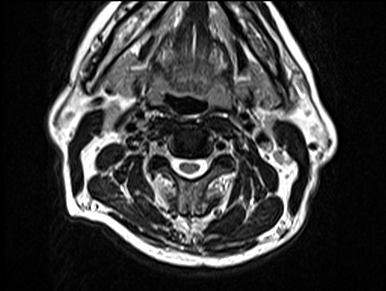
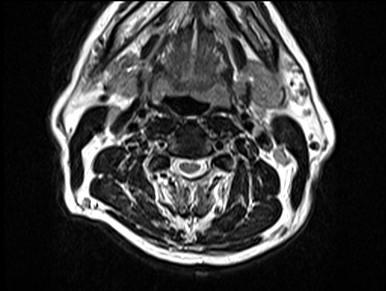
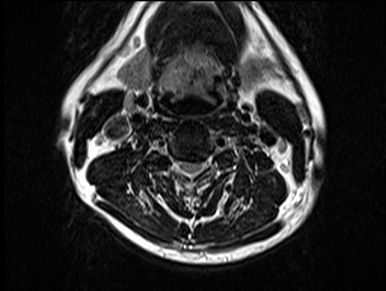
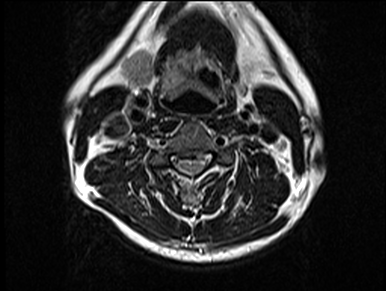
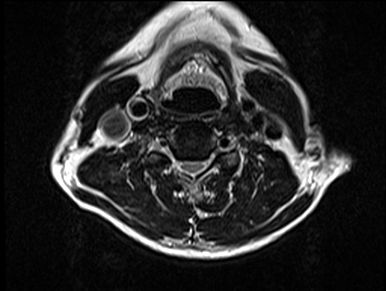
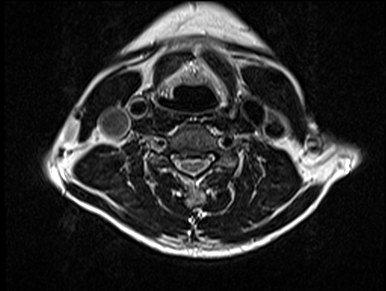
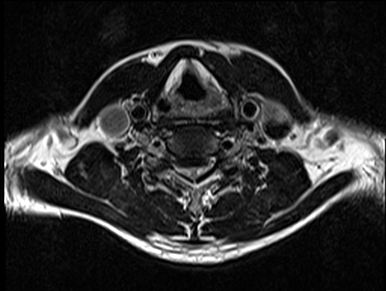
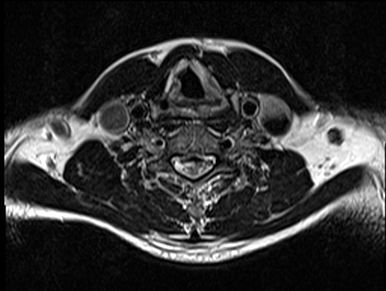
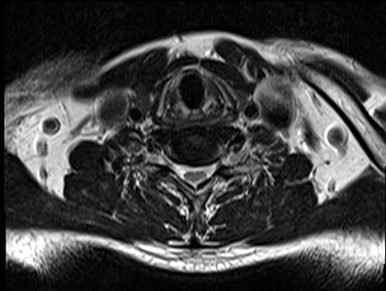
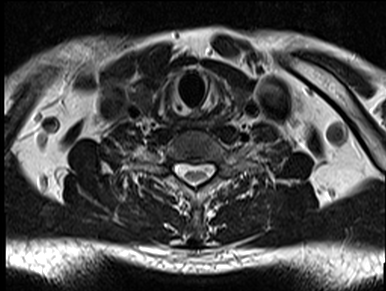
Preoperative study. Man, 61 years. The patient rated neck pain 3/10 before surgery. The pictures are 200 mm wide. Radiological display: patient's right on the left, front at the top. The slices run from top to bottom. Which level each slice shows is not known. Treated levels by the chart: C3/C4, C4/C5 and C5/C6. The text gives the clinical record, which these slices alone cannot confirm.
{"study": "axial T2-weighted MRI", "clinical_diagnosis": "spondylosis of the cervical spine", "operation": "anterior discectomy and fusion"}